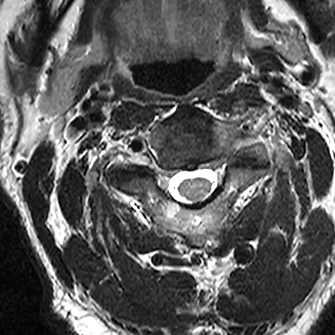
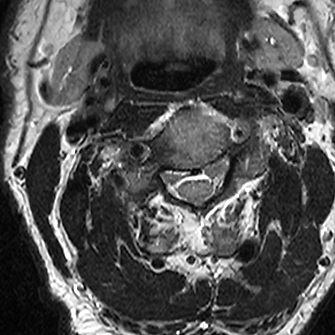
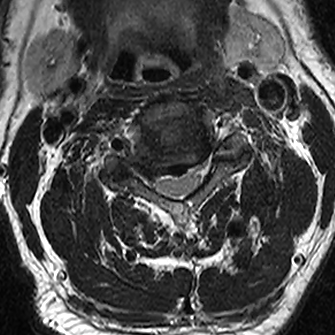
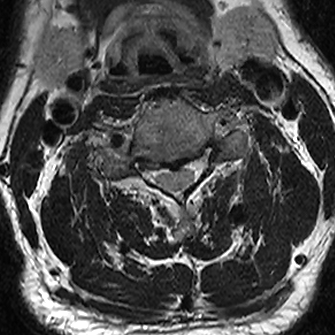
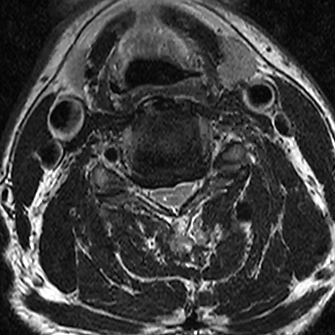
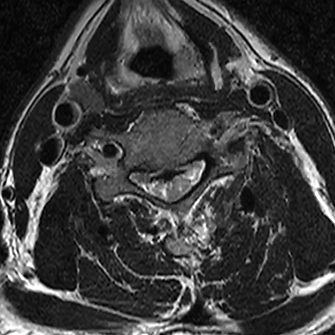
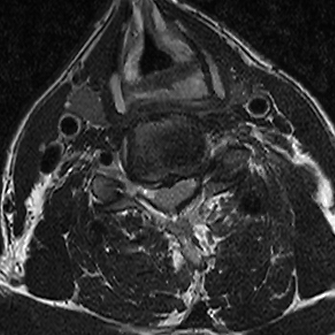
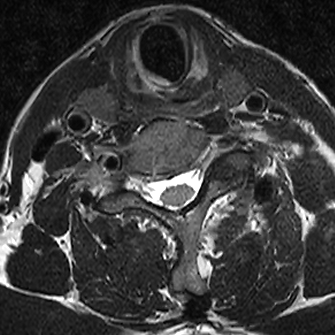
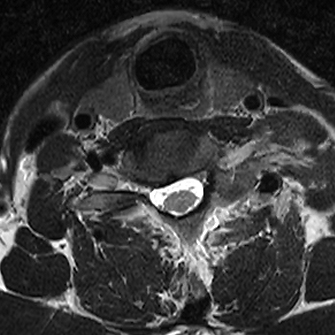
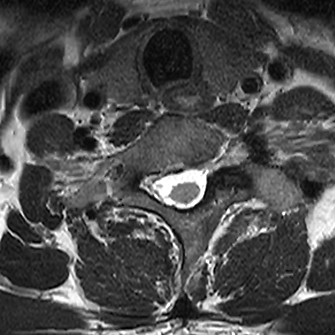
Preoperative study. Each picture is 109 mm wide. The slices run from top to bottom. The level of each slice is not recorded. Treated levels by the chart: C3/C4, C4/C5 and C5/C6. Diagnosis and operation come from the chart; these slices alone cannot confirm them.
- Cervical spine, axial T2-weighted MRI.
- The clinical diagnosis was spondylosis of the cervical spine.
- Treatment: anterior cervical discectomy and fusion.